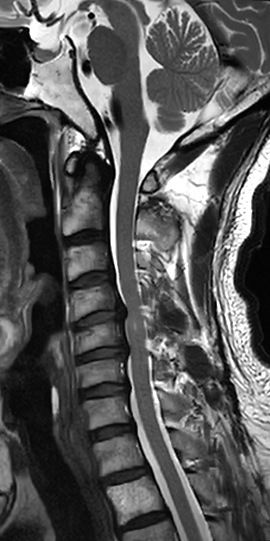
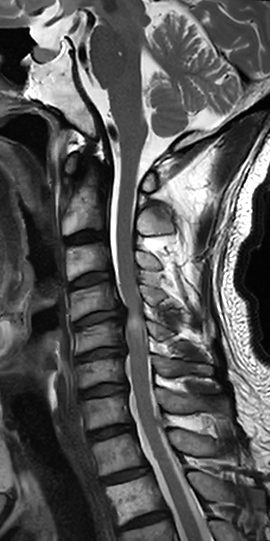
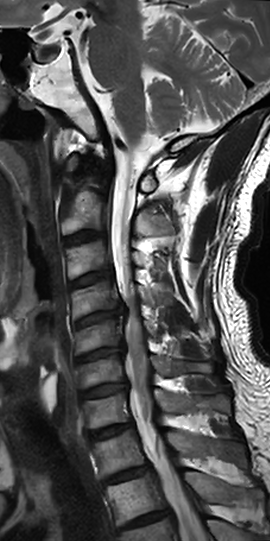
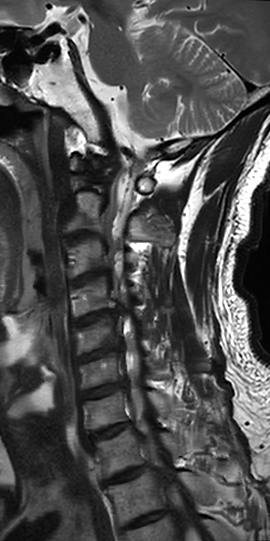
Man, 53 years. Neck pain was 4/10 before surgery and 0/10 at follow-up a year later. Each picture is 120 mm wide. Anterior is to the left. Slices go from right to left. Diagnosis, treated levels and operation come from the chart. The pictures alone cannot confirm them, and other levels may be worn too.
- T2-weighted MRI in the sagittal plane of the cervical spine.
- The patient has cervical spondylosis with both myelopathy and radiculopathy.
- The treated levels are C4-5 and C5-6.
- The patient went on to anterior corpectomy and fusion of C5, which treats C4-5 and C5-6.